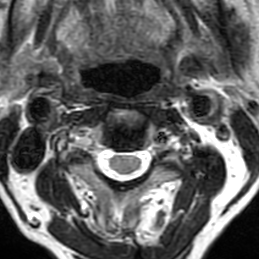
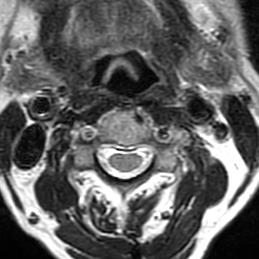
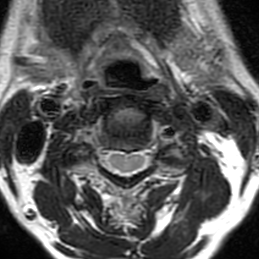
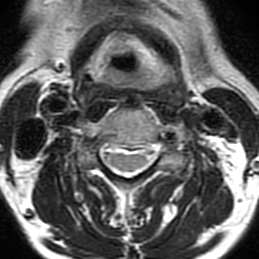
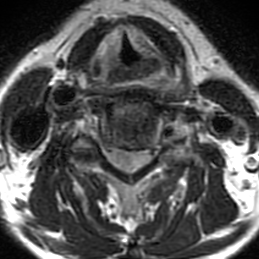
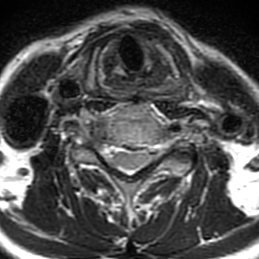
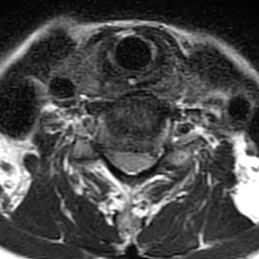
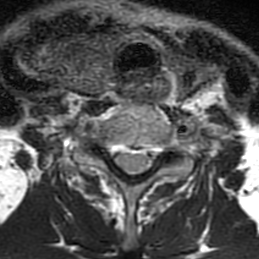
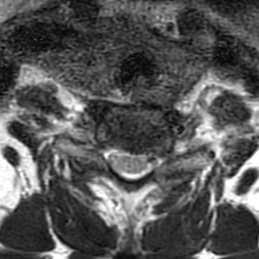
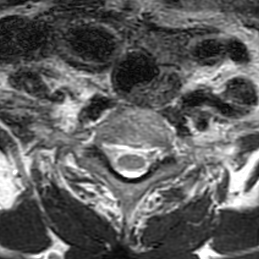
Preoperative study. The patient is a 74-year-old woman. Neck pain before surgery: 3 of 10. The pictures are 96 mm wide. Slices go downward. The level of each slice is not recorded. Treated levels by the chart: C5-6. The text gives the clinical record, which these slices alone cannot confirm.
Study: This is an axial T2-weighted MRI of the neck.
Clinical diagnosis: symptomatic cervical spondylosis.